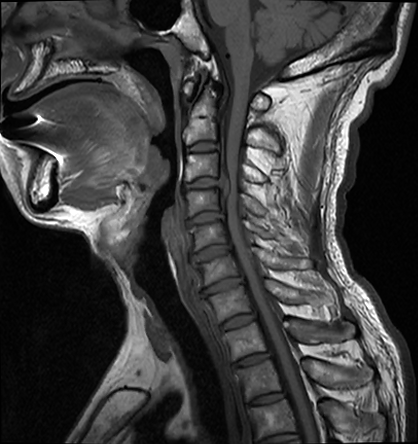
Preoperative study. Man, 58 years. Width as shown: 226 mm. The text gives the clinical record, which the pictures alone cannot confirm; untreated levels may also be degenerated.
This is a T1-weighted MRI in the sagittal plane of the neck. The clinical diagnosis was spondylosis of the cervical spine. The levels chosen for surgery are C3/C4 and C4/C5. Surgery was anterior discectomy and fusion at C3/C4 and C4/C5.